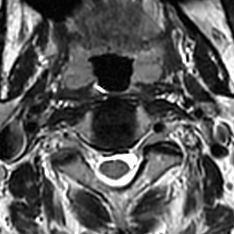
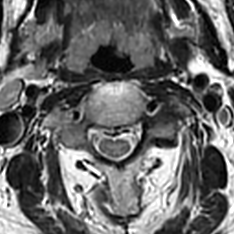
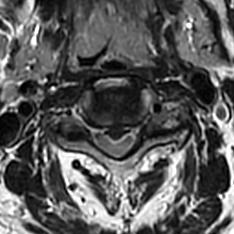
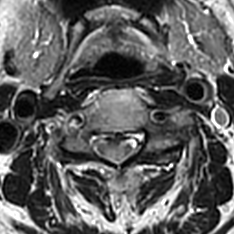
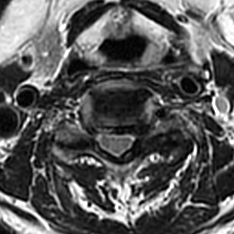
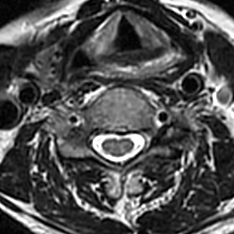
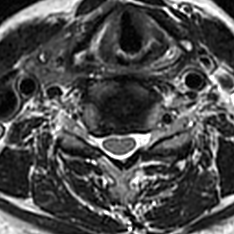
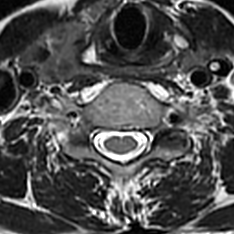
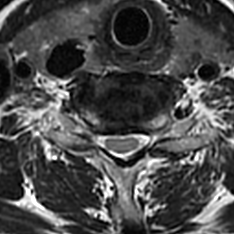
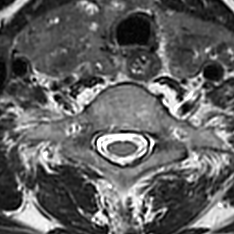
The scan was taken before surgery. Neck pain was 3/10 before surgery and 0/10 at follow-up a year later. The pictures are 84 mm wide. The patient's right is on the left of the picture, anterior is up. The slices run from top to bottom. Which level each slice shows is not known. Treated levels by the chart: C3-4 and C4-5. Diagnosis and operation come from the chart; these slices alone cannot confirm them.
Axial T2-weighted MRI of the cervical spine. Diagnosis: cervical spondylosis. The patient went on to anterior cervical discectomy and fusion (ACDF).